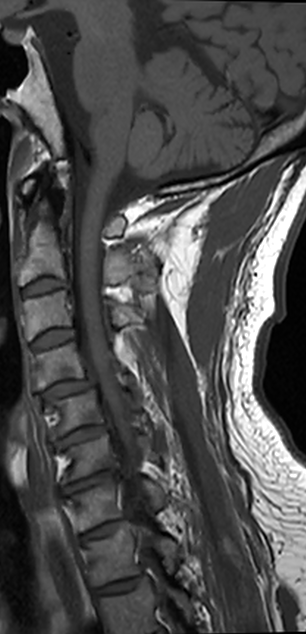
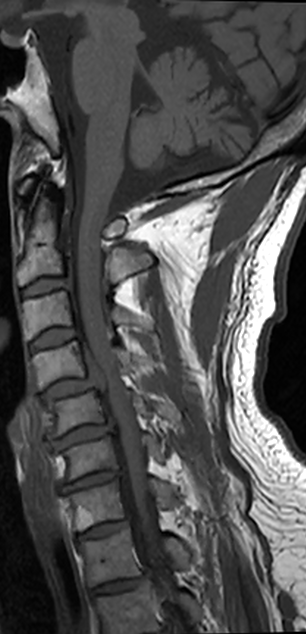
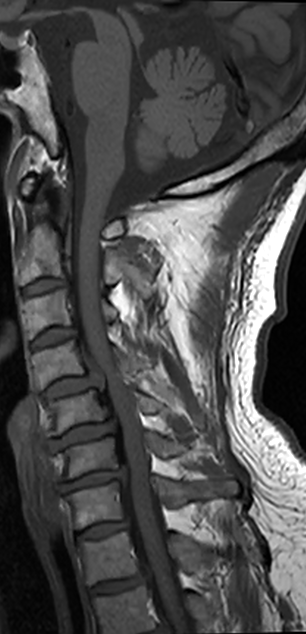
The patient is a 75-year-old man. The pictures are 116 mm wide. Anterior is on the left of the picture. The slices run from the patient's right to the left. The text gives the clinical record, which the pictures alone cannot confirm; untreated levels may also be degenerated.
Study: Cervical spine, sagittal T1-weighted MRI.
The clinical diagnosis was cervical spondylosis. The levels chosen for surgery are C4-5, C5-6 and C6-7. Treatment: anterior cervical discectomy and fusion, C4-5, C5-6 and C6-7.